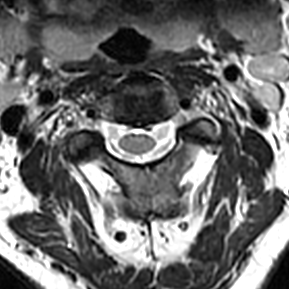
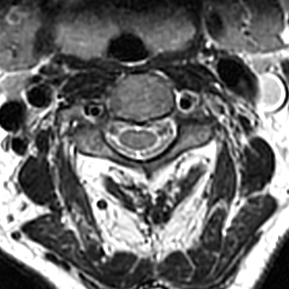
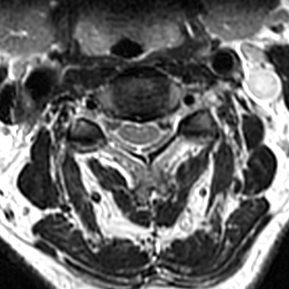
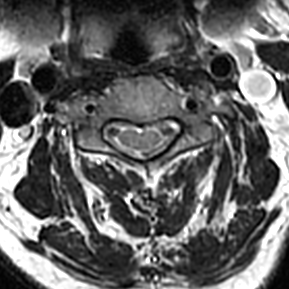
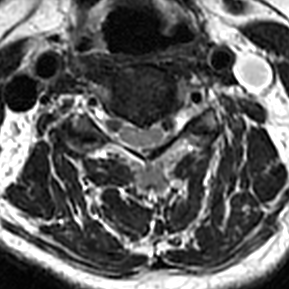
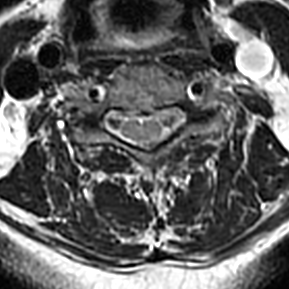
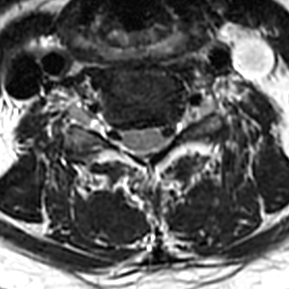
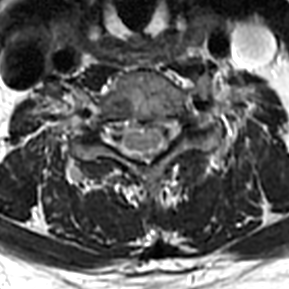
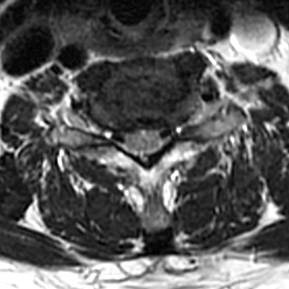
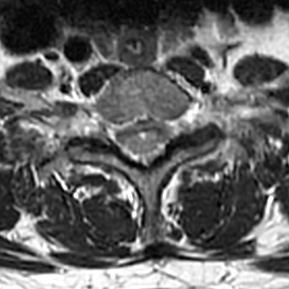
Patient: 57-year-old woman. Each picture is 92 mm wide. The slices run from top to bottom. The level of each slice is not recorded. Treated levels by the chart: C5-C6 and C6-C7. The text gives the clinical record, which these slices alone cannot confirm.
{"study": "transverse T2 MRI", "clinical_diagnosis": "spondylosis of the cervical spine", "operation": "ACDF"}